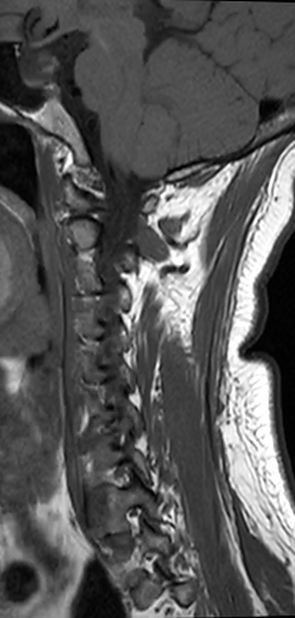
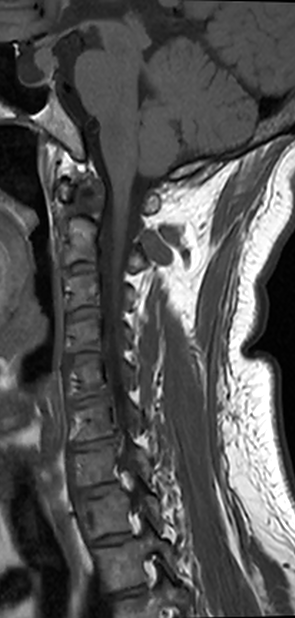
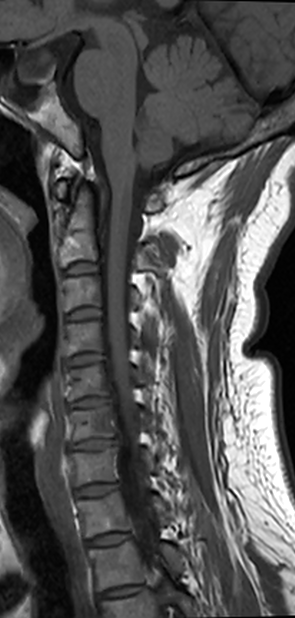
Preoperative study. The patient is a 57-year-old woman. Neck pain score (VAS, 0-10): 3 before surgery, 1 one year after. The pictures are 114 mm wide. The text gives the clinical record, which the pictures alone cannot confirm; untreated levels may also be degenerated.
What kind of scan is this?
This is a T1-weighted MRI in the sagittal plane of the neck.
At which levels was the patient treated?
C5/C6 and C6/C7.
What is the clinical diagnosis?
Spondylosis of the cervical spine.
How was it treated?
The patient went on to anterior cervical discectomy and fusion at C5/C6 and C6/C7.